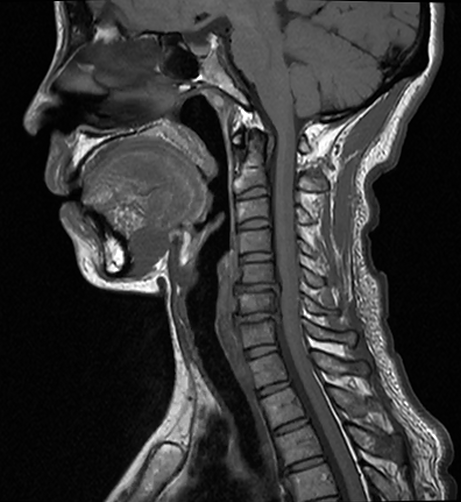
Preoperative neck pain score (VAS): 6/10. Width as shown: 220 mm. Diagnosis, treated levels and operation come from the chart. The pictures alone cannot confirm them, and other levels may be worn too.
- T1-weighted MRI in the sagittal plane of the cervical spine.
- Clinical diagnosis: spondylosis of the cervical spine.
- The treated levels are C5-6 and C6-7.
- The patient went on to anterior cervical discectomy and fusion (ACDF) at C5-6 and C6-7.